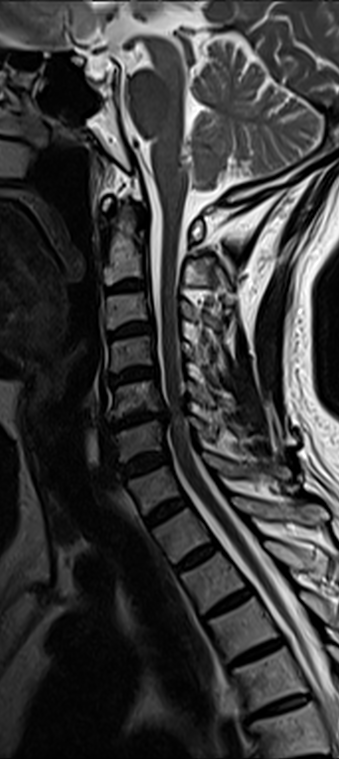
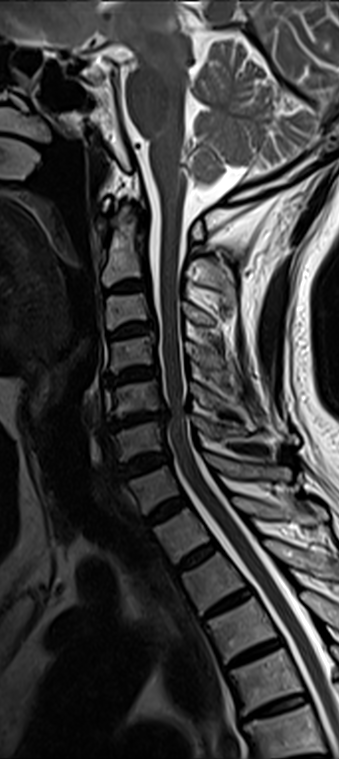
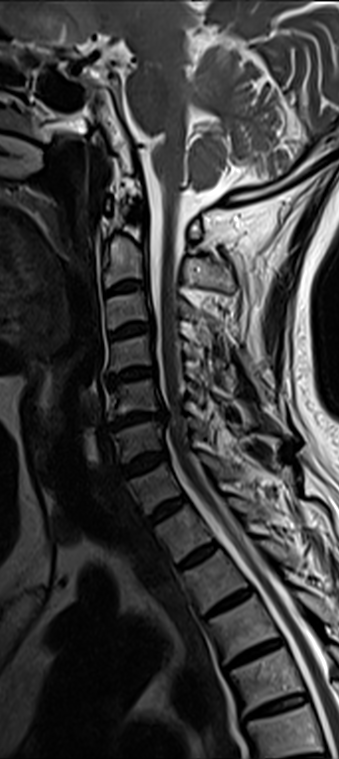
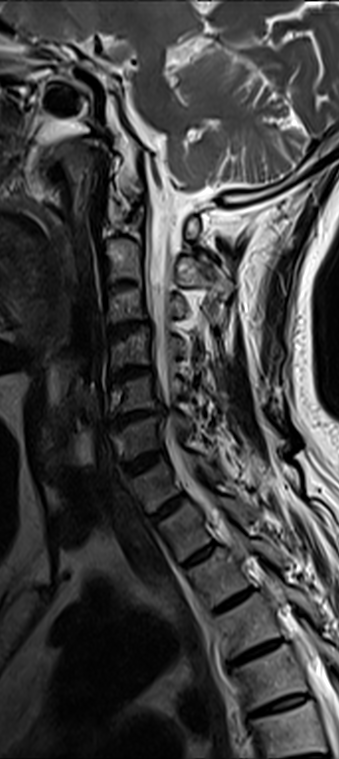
Images 1 to 4: T2-weighted MRI in the sagittal plane.
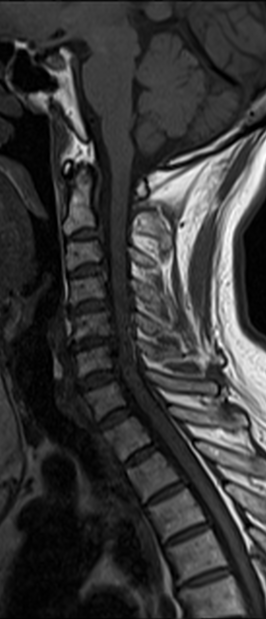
Image 5: sagittal T1 MRI.
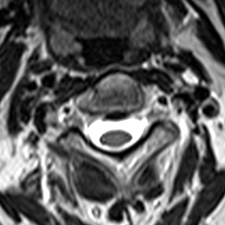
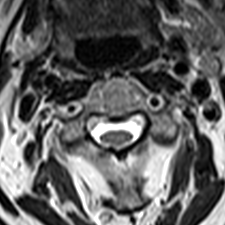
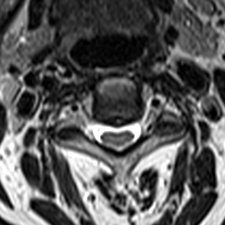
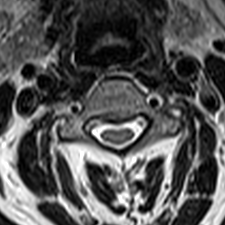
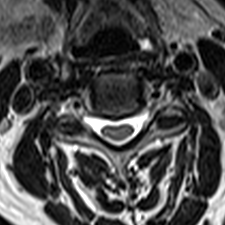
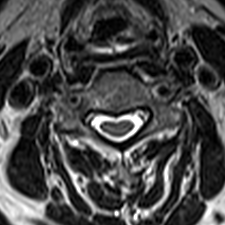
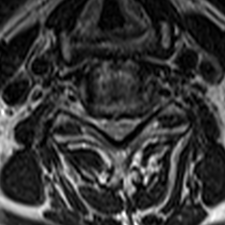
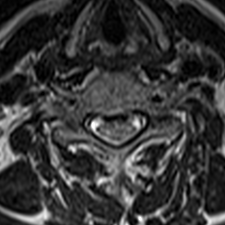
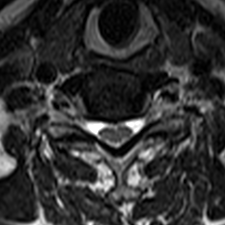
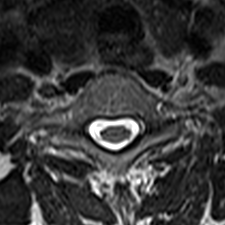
Images 6 to 15: transverse T2 MRI.
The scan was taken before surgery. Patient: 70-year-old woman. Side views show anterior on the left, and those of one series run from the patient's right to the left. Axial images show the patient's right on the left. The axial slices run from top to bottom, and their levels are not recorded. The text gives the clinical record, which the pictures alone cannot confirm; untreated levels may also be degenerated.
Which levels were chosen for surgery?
C5-C6.
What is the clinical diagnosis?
Spondylosis of the cervical spine.
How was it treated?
The patient went on to ACDF at C5-C6.